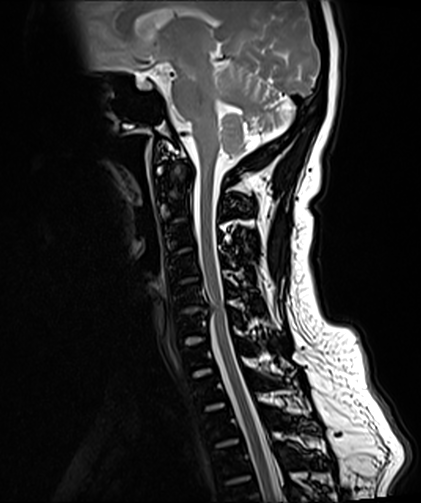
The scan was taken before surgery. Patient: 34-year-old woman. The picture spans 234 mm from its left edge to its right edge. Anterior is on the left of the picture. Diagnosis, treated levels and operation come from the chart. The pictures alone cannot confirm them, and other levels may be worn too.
- Cervical spine, T2-weighted MRI in the sagittal plane.
- Diagnosis: spondylosis of the cervical spine.
- One disc level was treated: C5-6.